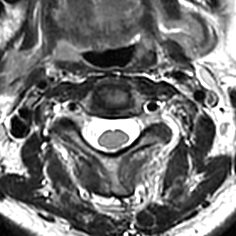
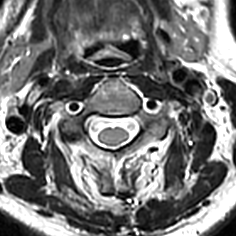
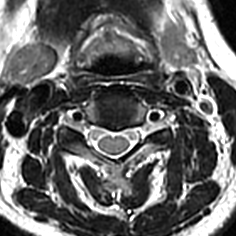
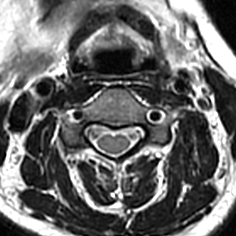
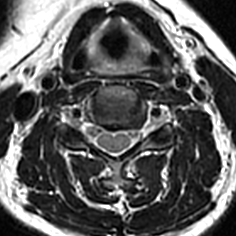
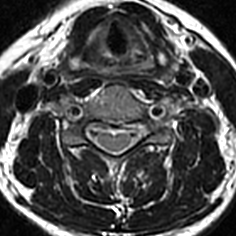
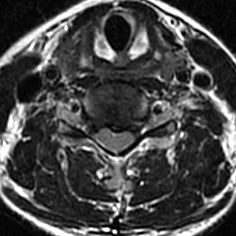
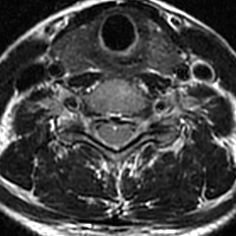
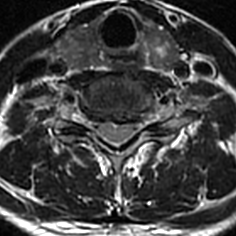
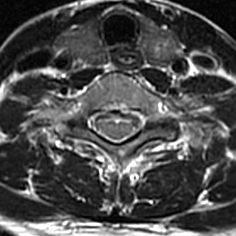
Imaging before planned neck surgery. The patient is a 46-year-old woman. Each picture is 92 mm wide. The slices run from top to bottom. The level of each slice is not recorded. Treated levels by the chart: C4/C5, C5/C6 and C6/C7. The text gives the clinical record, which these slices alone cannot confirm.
T2-weighted MRI in the axial plane of the cervical spine. The patient has spondylosis of the cervical spine. The patient went on to anterior discectomy and fusion.